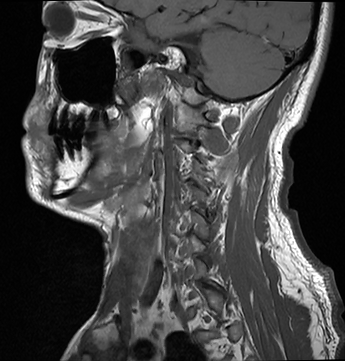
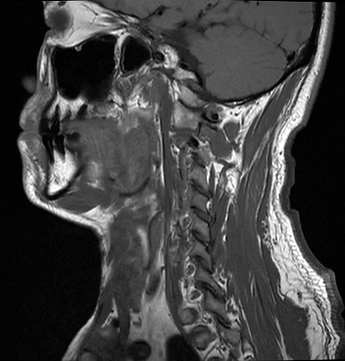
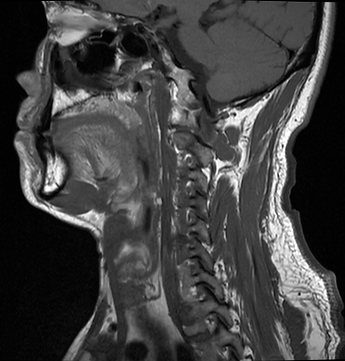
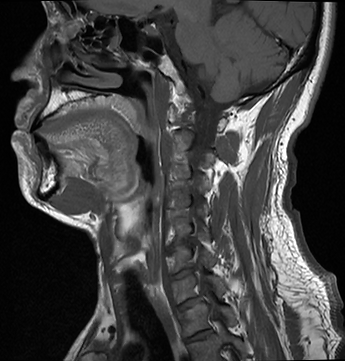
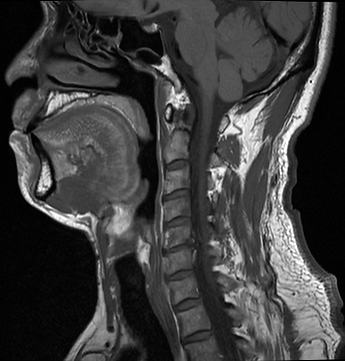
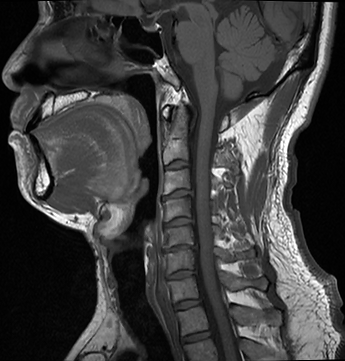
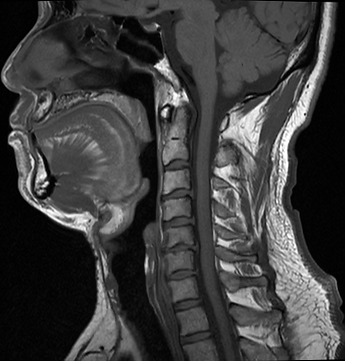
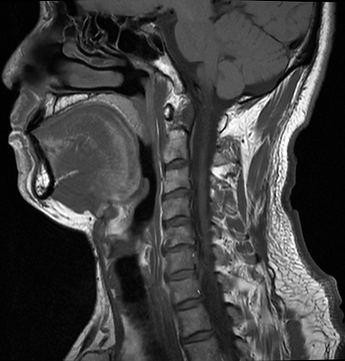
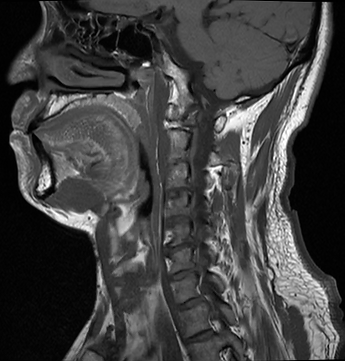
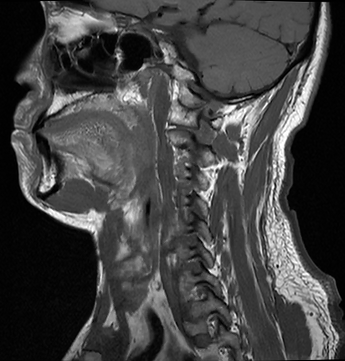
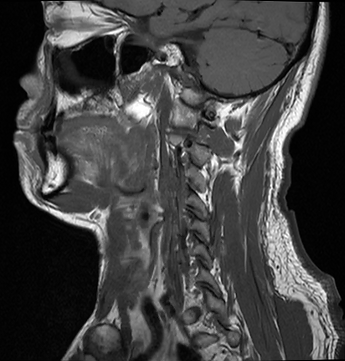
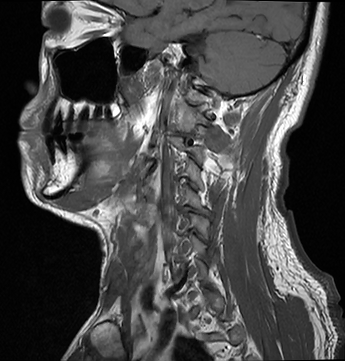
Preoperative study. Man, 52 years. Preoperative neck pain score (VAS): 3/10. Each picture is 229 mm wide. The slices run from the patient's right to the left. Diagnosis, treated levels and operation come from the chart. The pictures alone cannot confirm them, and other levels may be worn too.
Sagittal T1-weighted MRI of the cervical spine. Diagnosis: symptomatic cervical spondylosis. Two disc levels were treated: C5/C6 and C6/C7. The patient went on to anterior discectomy and fusion at C5/C6 and C6/C7.